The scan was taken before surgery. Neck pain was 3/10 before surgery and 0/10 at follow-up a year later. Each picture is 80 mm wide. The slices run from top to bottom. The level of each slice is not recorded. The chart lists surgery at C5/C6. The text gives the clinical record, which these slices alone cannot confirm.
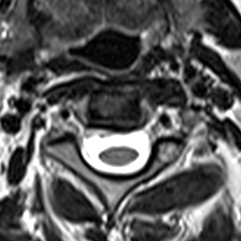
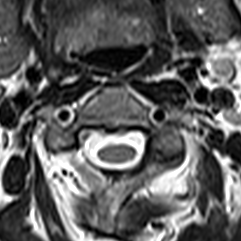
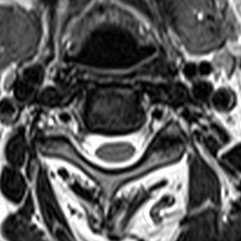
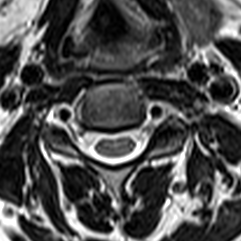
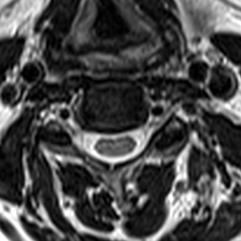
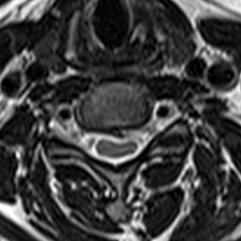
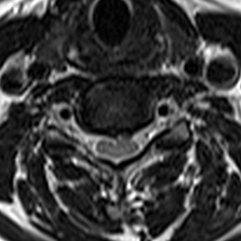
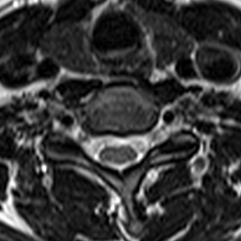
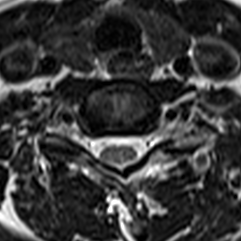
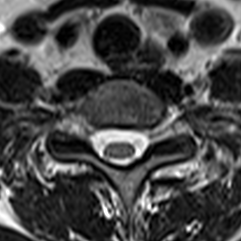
{"study": "T2-weighted MRI in the axial plane", "clinical_diagnosis": "spondylosis of the cervical spine", "operation": "anterior cervical discectomy and fusion"}